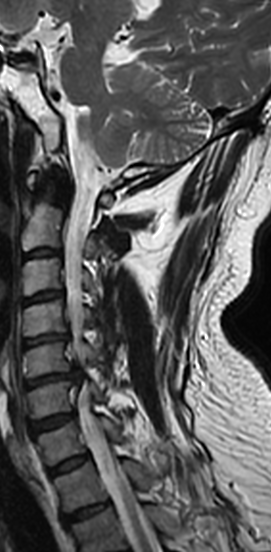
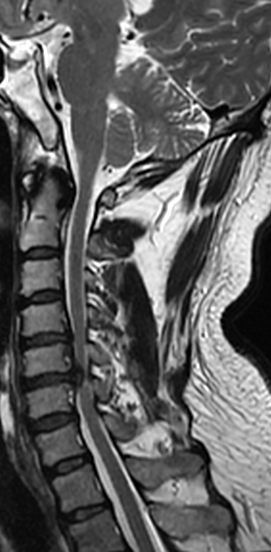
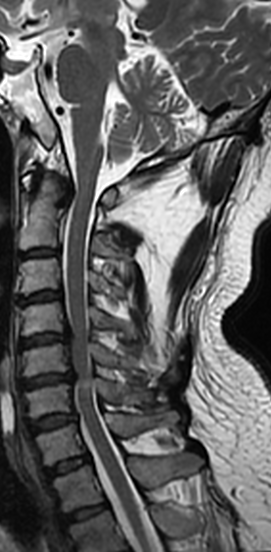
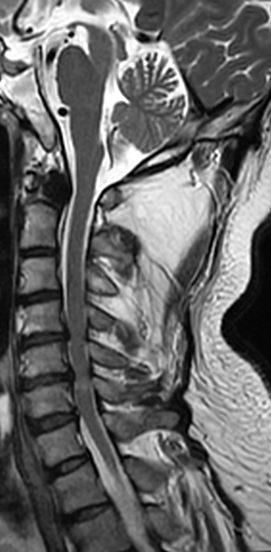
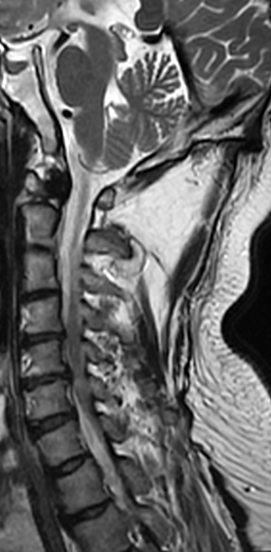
Images 1 to 5: sagittal T2 MRI.
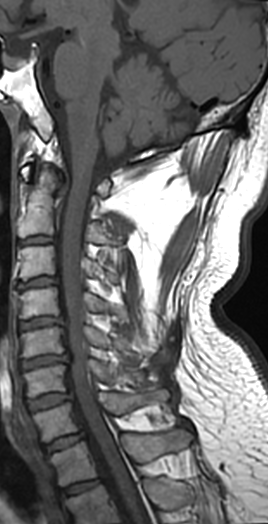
Image 6: T1-weighted MRI in the sagittal plane.
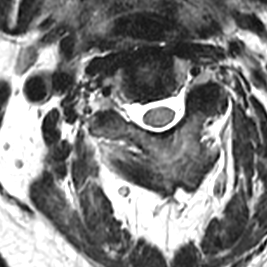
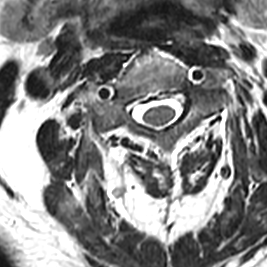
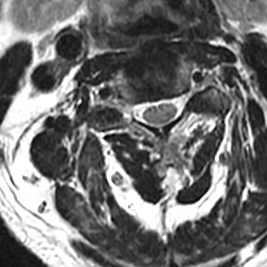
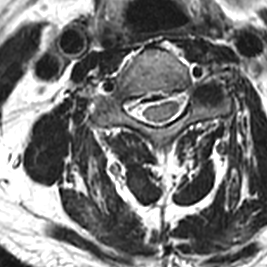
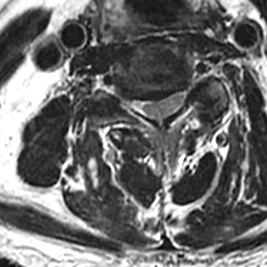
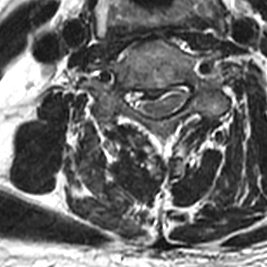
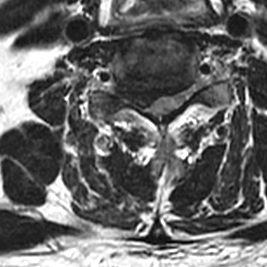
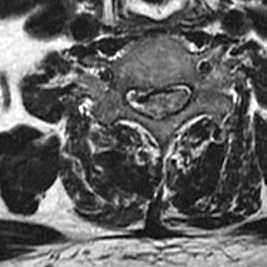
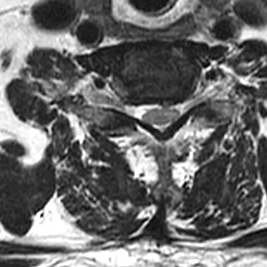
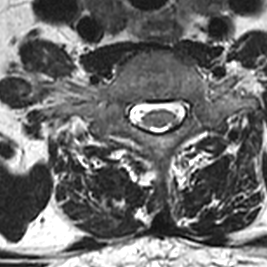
Images 7 to 16: transverse T2 MRI.
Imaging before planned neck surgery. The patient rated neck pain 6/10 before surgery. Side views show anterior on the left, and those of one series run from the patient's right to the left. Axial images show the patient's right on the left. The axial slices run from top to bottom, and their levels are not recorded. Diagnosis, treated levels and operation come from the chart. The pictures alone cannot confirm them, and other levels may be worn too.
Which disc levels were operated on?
C4/C5 and C5/C6.
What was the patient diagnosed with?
Symptomatic cervical spondylosis.
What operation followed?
Surgery was anterior cervical discectomy and fusion (ACDF) at C4/C5 and C5/C6.